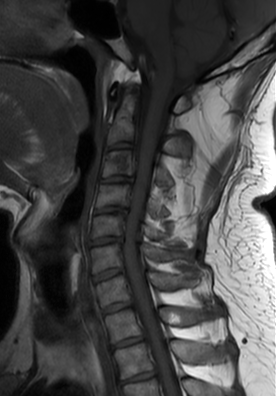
Image 1: sagittal T1-weighted MRI.
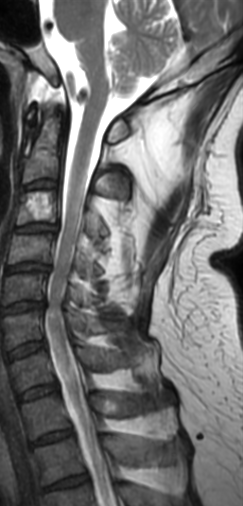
Image 2: sagittal T2-weighted MRI.
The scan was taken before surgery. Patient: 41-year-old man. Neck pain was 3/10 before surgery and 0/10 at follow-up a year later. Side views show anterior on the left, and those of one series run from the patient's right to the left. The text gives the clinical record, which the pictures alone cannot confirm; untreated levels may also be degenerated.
- Clinical diagnosis: symptomatic cervical spondylosis.
- The level chosen for surgery is C5-6.